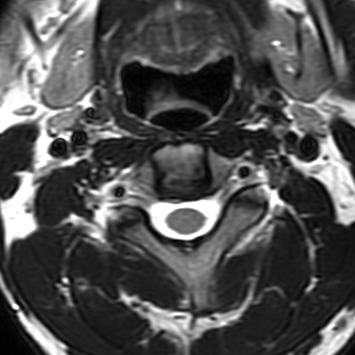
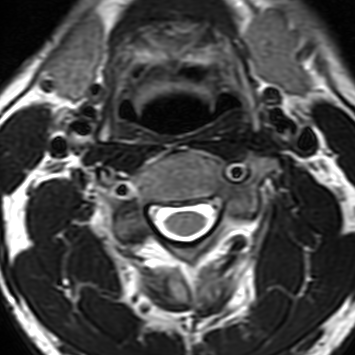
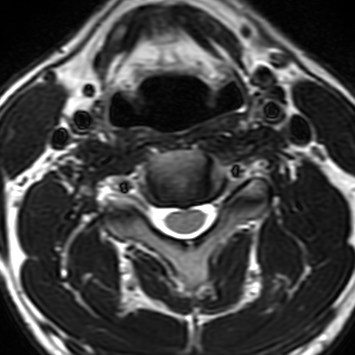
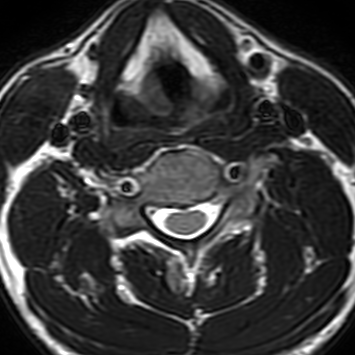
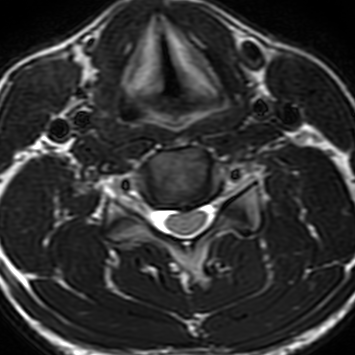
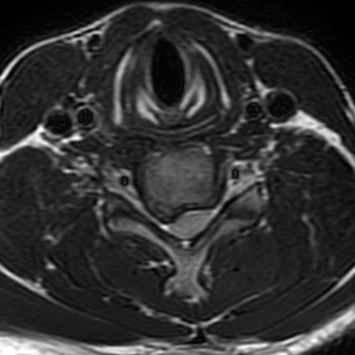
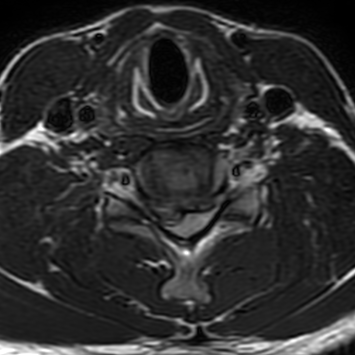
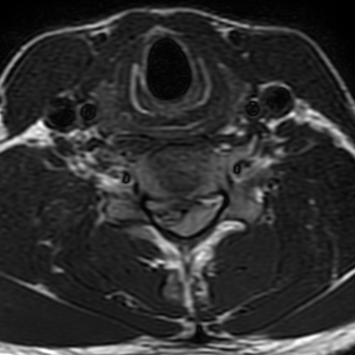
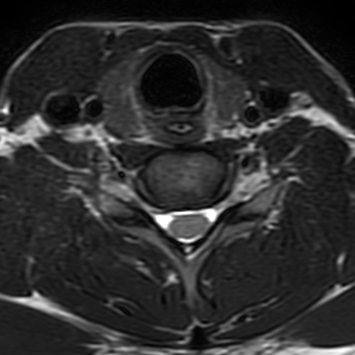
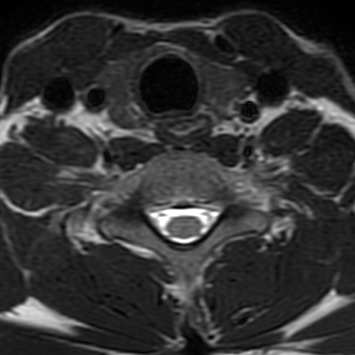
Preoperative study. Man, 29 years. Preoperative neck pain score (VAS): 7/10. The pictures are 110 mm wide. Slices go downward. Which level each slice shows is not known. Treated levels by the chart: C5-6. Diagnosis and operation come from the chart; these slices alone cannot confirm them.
{"study": "transverse T2 MRI", "clinical_diagnosis": "mixed cervical spondylotic myelopathy and radiculopathy", "operation": "anterior discectomy and fusion"}